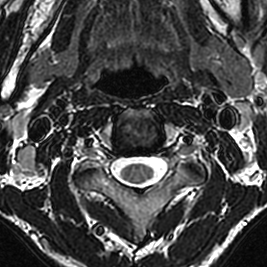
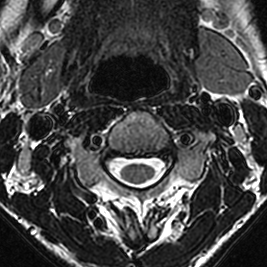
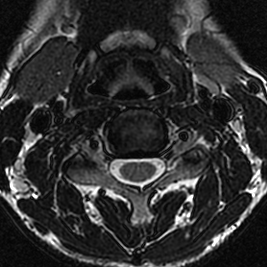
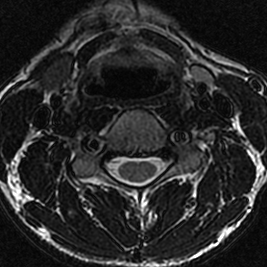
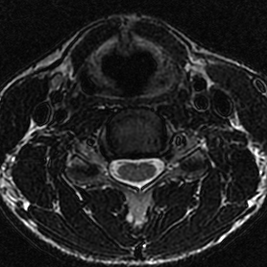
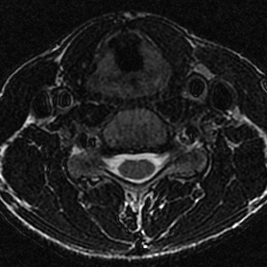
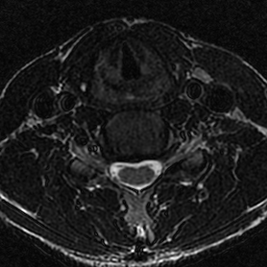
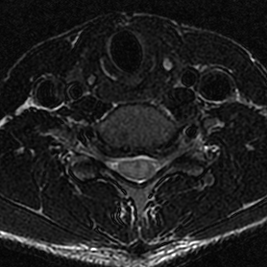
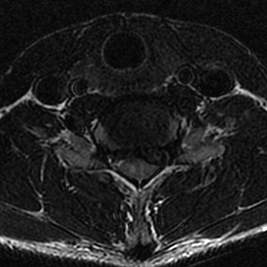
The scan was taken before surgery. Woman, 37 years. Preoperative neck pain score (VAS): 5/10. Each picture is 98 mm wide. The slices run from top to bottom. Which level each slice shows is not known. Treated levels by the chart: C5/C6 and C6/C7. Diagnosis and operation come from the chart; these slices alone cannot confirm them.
- Transverse T2 MRI of the cervical spine.
- Diagnosis: spondylosis of the cervical spine.
- Surgery was anterior discectomy and fusion.